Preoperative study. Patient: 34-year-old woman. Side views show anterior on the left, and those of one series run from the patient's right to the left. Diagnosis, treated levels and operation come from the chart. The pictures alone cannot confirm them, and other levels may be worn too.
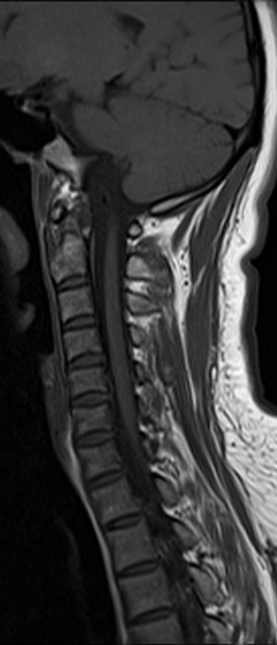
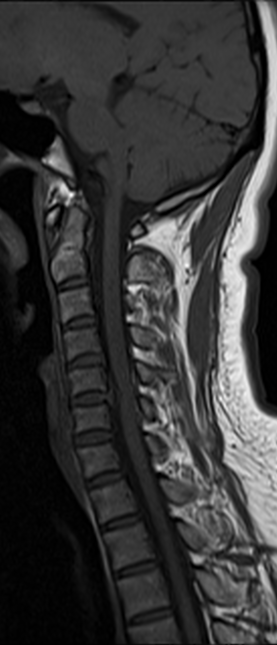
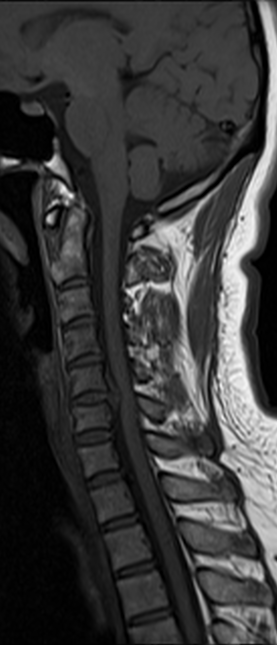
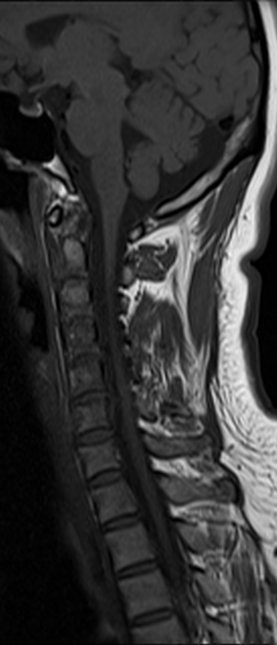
Images 1 to 4: sagittal T1-weighted MRI.
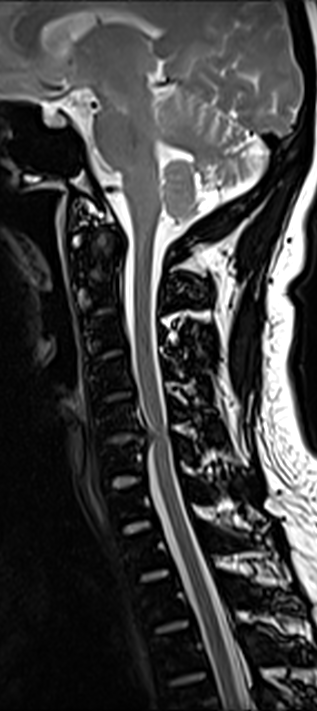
Image 5: sagittal T2 MRI.
- Diagnosis: symptomatic cervical spondylosis.
- Surgery treated C5/C6.